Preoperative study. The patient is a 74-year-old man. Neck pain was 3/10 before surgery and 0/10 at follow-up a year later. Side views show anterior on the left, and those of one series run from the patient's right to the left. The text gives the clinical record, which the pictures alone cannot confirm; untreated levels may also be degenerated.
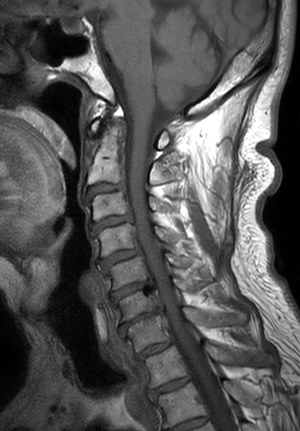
Image 1: sagittal T1 MRI.
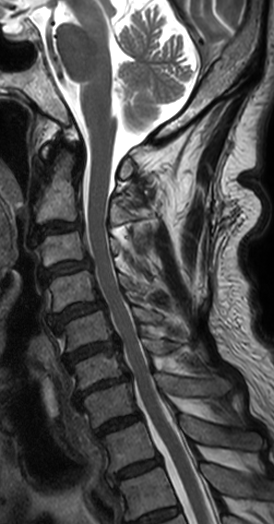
Image 2: T2-weighted MRI in the sagittal plane.
{"study": "cervical spine", "clinical_diagnosis": "cervical spondylosis", "levels": ["C4-5", "C5-6", "C6-7"], "operation": "anterior cervical discectomy and fusion"}